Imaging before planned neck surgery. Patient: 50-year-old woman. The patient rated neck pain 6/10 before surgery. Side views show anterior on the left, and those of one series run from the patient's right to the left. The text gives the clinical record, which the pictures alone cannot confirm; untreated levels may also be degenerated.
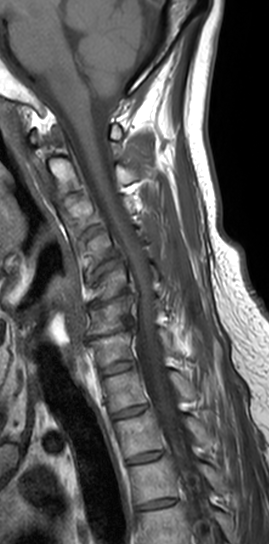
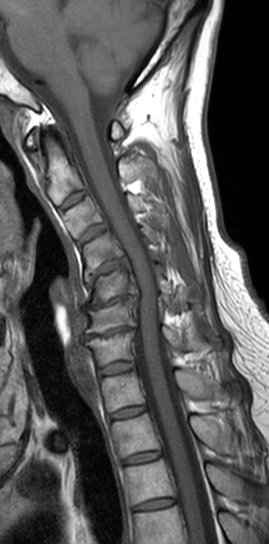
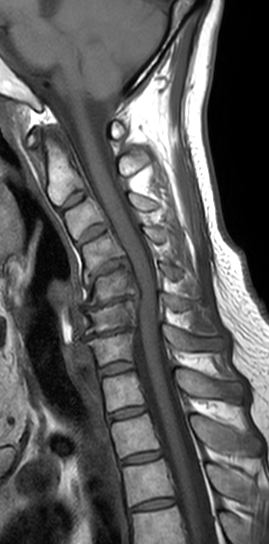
Images 1 to 3: T1-weighted MRI in the sagittal plane.
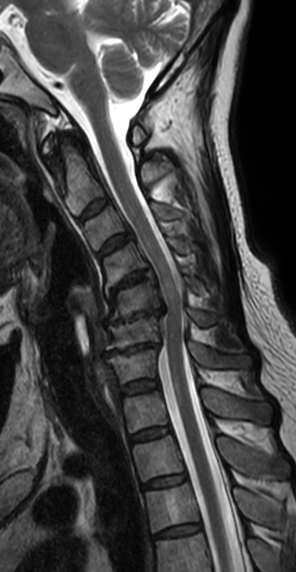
Image 4: sagittal T2 MRI.
{"study": "cervical spine", "clinical_diagnosis": "cervical spondylosis", "levels": ["C4-5", "C5-6"], "operation": "anterior cervical corpectomy and fusion"}